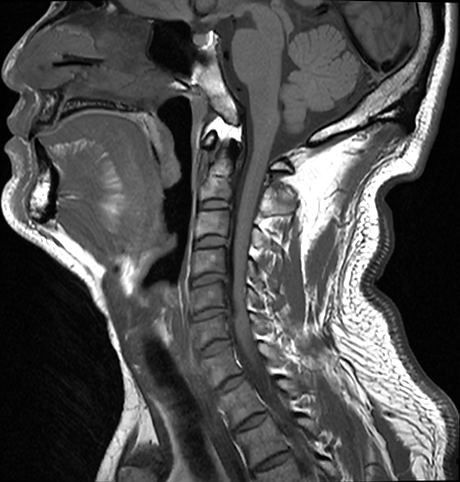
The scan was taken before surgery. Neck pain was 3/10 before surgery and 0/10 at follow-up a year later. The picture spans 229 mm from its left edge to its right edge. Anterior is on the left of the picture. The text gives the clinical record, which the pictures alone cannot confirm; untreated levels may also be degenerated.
{"study": "sagittal T1 MRI", "clinical_diagnosis": "cervical spondylosis", "levels": ["C5-6", "C6-7"], "operation": "anterior discectomy and fusion"}